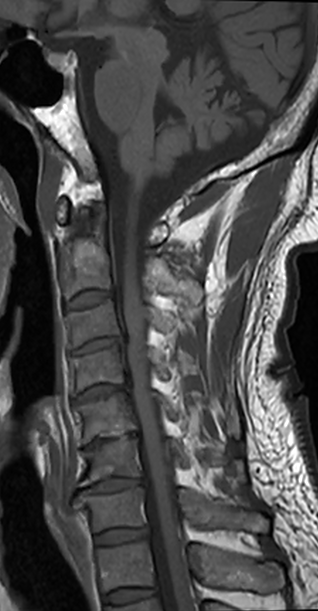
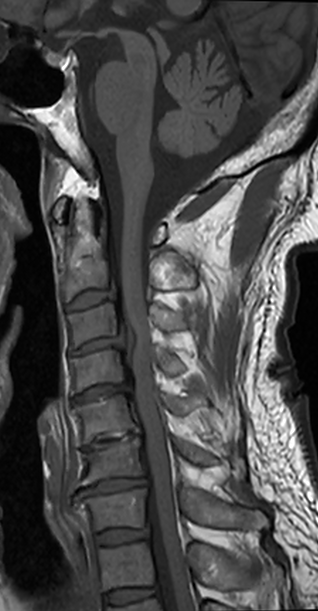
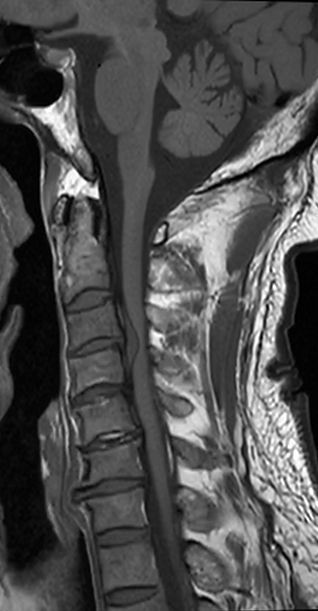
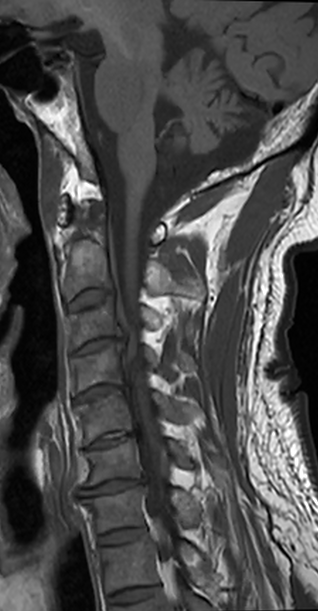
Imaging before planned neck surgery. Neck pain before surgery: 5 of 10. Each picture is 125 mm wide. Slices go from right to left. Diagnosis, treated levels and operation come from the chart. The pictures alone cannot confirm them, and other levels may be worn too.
Sagittal T1 MRI of the cervical spine. The clinical diagnosis was symptomatic cervical spondylosis. The level chosen for surgery is C3/C4.